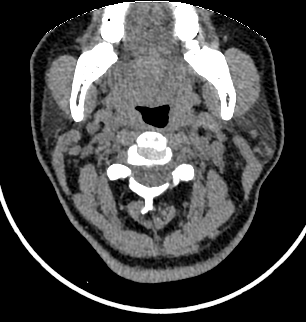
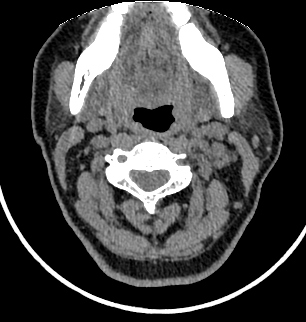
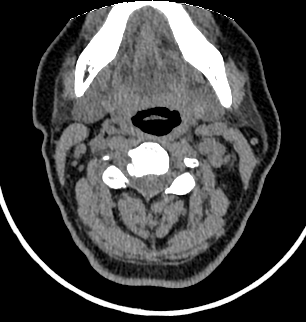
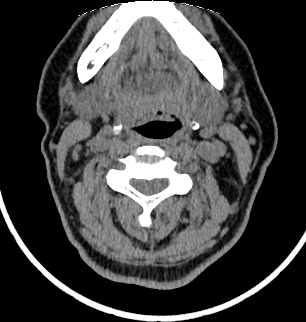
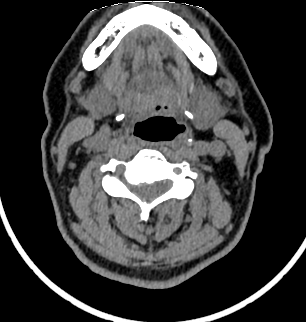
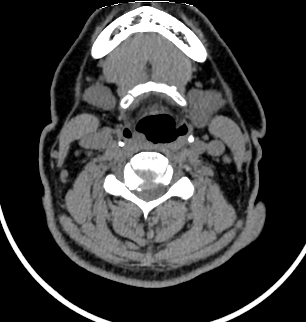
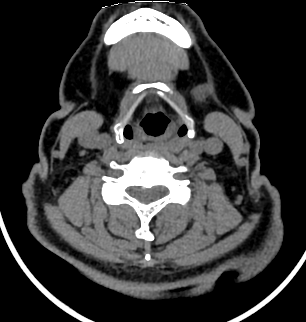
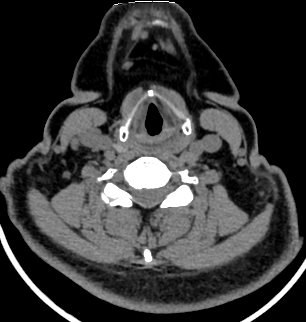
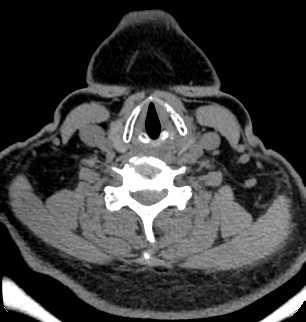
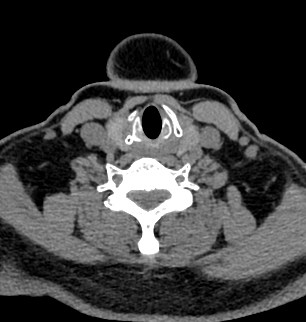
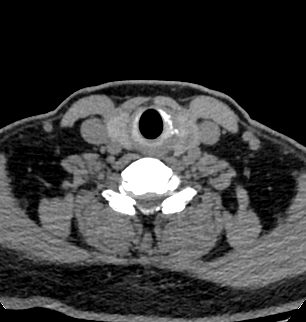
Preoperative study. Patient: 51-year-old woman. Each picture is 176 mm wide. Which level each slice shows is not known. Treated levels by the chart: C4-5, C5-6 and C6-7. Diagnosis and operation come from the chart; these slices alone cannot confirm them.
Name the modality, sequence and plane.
Axial CT of the cervical spine.
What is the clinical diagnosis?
Cervical spondylosis.
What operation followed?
Surgery was anterior cervical discectomy and fusion (ACDF).